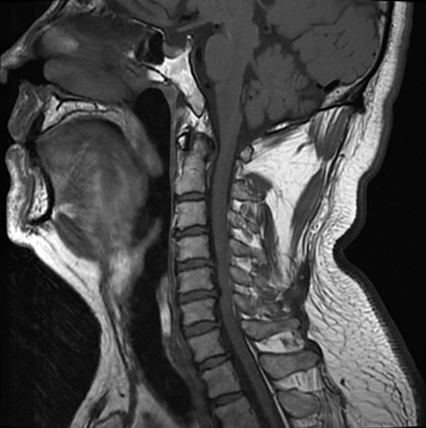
Image 1: sagittal T1-weighted MRI.
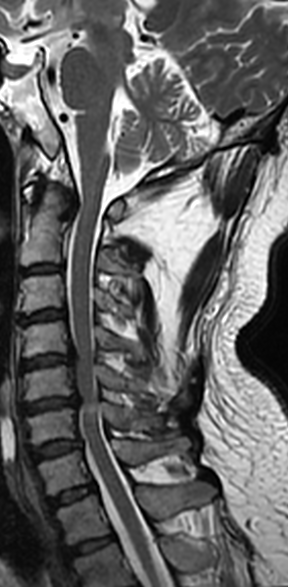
Image 2: T2-weighted MRI in the sagittal plane.
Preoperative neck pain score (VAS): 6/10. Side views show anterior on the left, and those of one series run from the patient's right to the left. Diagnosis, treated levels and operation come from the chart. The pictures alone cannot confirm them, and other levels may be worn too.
The patient has spondylosis of the cervical spine. Two disc levels were treated: C4-5 and C5-6. Surgery was ACDF at C4-5 and C5-6.